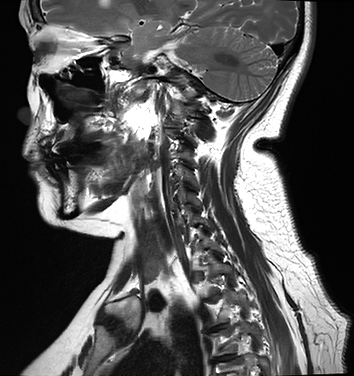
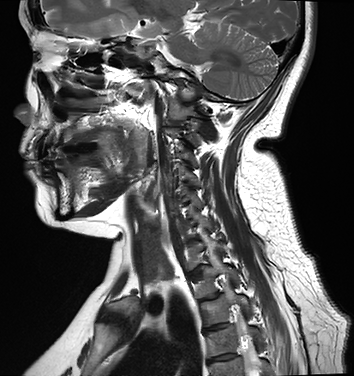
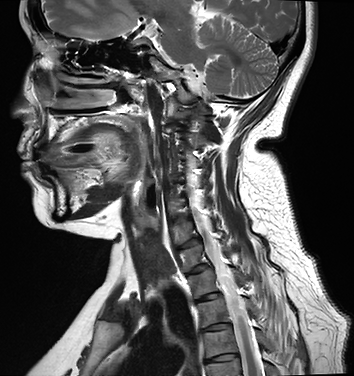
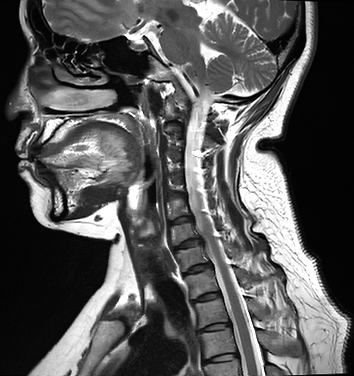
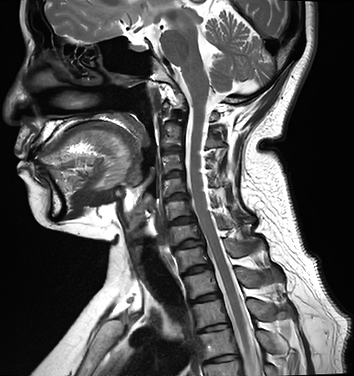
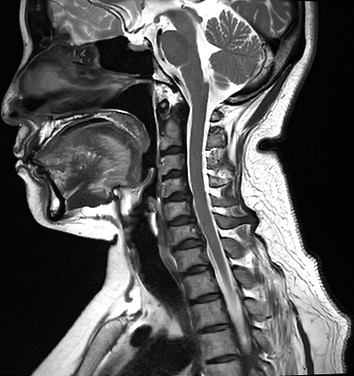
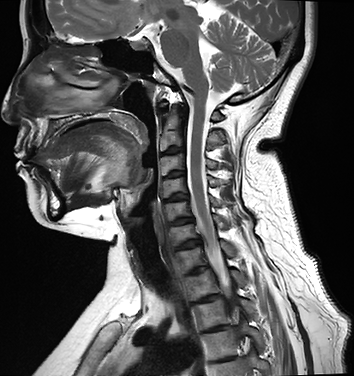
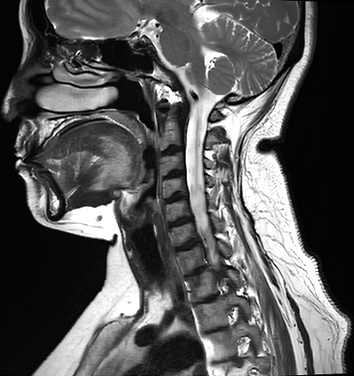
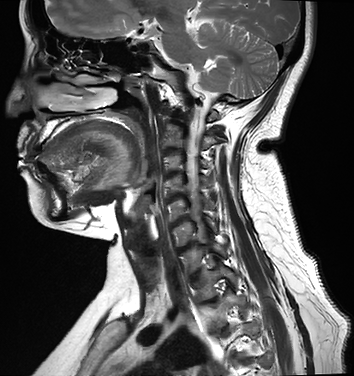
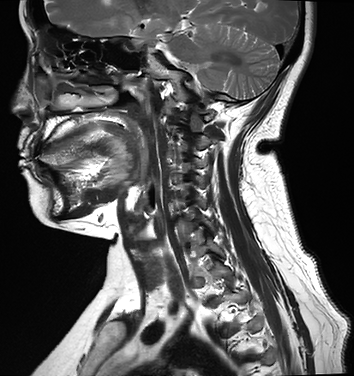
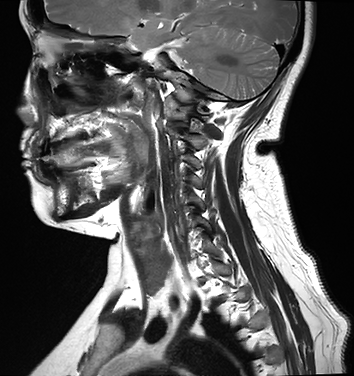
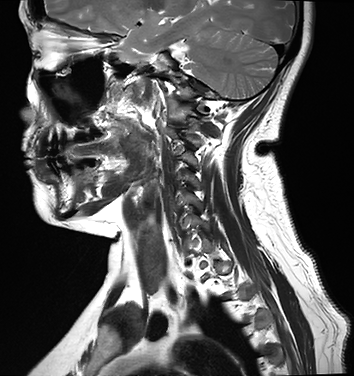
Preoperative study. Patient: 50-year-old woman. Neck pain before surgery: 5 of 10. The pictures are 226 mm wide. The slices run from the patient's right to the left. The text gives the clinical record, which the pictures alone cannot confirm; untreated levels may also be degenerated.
{"study": "T2-weighted MRI in the sagittal plane", "clinical_diagnosis": "spondylosis of the cervical spine", "levels": ["C5-6", "C6-7"], "operation": "anterior cervical discectomy and fusion"}